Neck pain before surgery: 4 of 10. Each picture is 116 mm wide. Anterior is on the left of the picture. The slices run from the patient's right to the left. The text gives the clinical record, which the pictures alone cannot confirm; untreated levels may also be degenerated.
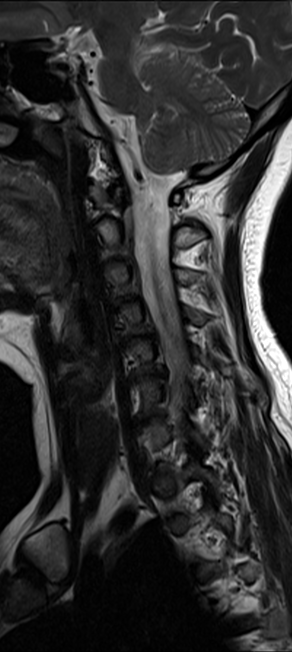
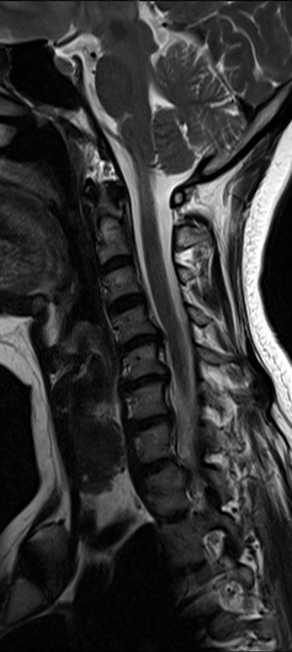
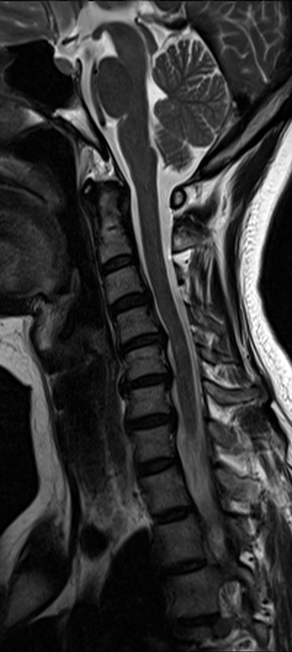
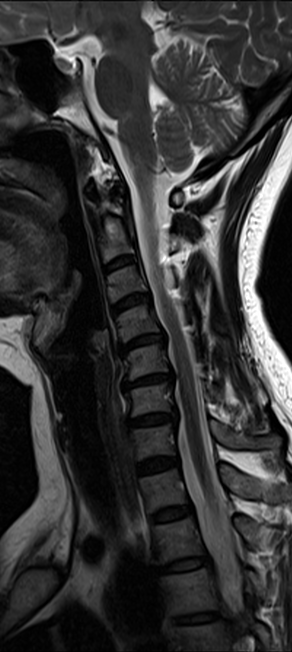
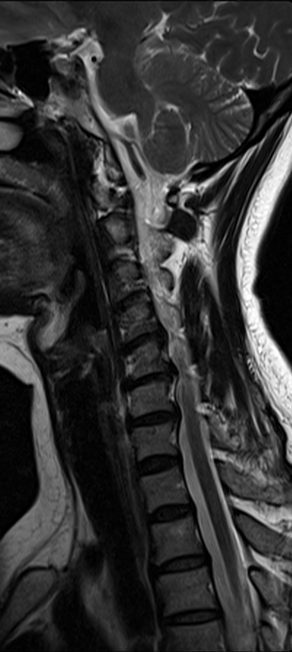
Cervical spine, T2-weighted MRI in the sagittal plane. The patient has cervical spondylosis. Surgery treated C4/C5 and C5/C6. Surgery was anterior cervical discectomy and fusion (ACDF) at C4/C5 and C5/C6.